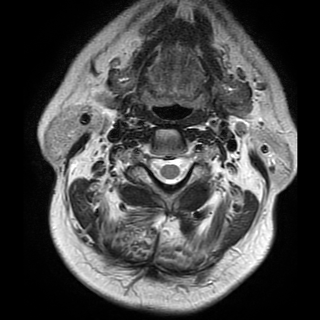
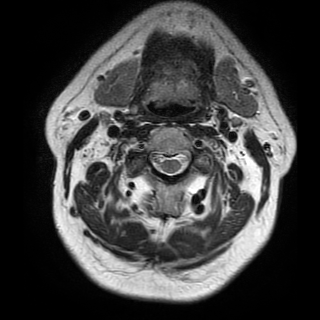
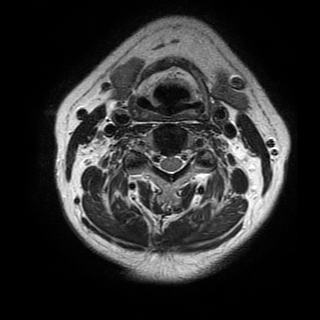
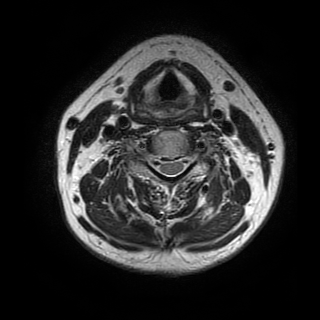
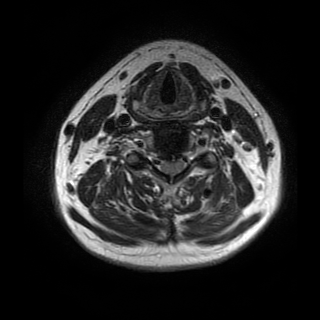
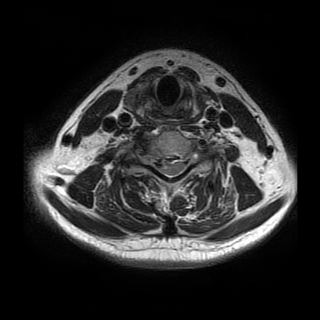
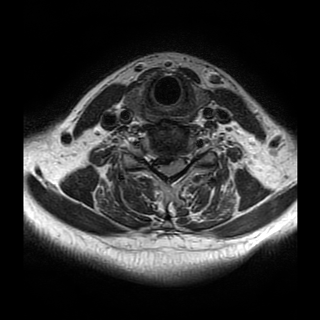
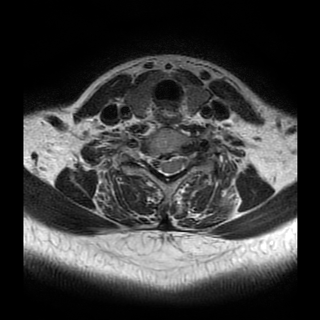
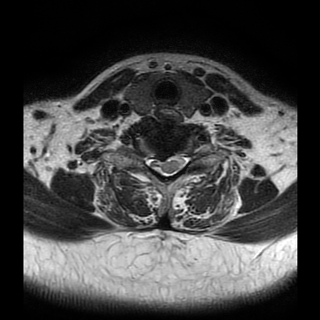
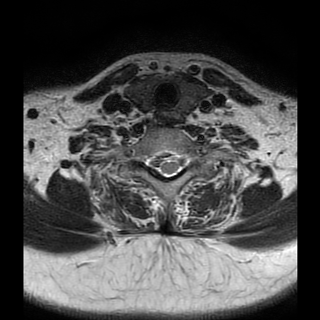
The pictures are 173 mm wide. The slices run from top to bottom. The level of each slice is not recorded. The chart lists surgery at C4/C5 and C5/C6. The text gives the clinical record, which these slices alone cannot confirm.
Study: Axial T2-weighted MRI of the cervical spine.
Diagnosis: cervical spondylotic myeloradiculopathy.